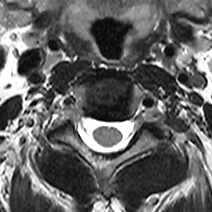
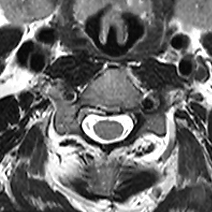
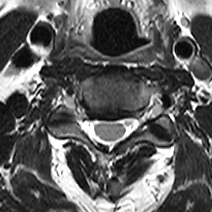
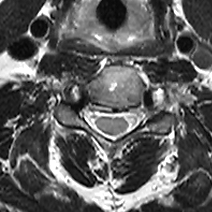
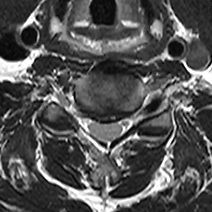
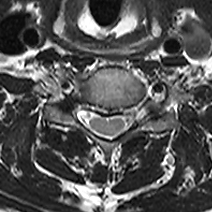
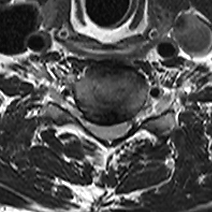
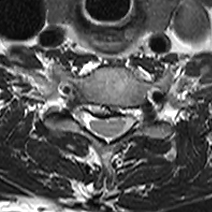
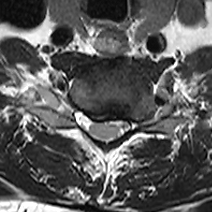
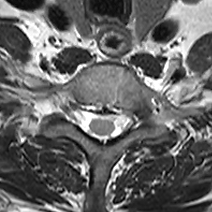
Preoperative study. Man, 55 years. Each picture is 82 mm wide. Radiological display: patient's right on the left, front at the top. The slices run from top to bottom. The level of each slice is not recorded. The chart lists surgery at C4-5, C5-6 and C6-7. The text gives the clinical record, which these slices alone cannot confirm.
- Cervical spine, axial T2-weighted MRI.
- Clinical diagnosis: cervical spondylosis.
- The patient went on to ACDF.